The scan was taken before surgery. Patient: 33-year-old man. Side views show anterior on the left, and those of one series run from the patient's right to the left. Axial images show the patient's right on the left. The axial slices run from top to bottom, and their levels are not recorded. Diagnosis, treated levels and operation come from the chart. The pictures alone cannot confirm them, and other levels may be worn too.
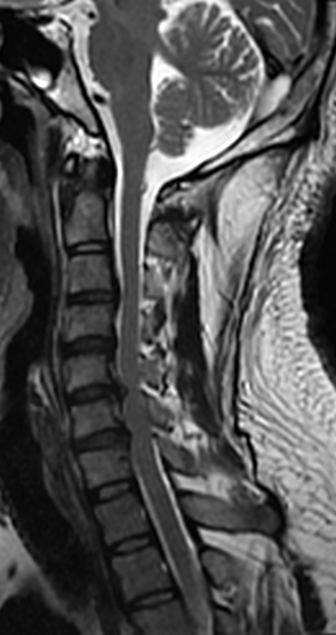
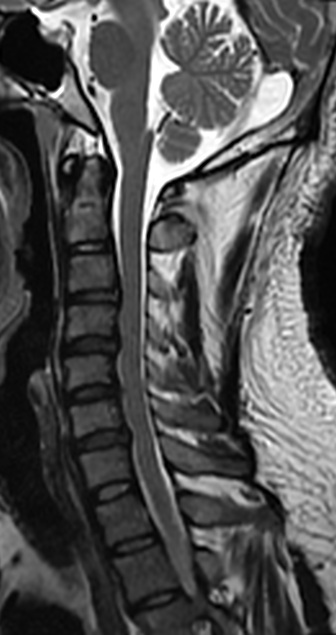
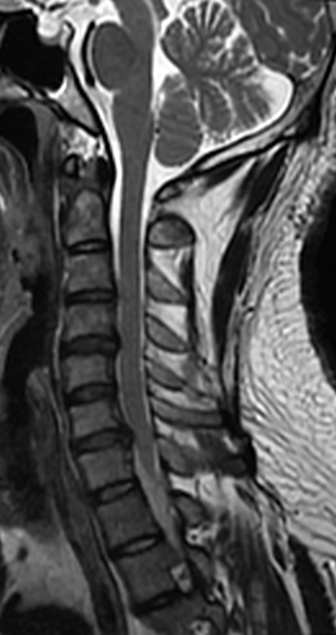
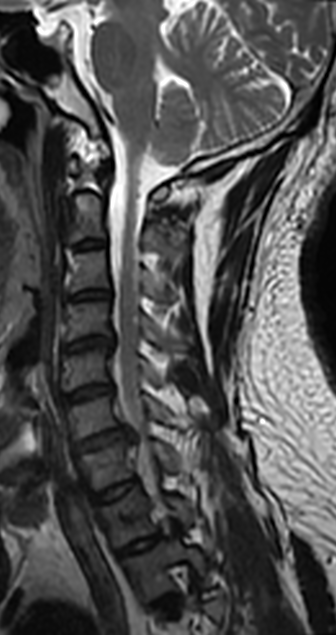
Images 1 to 4: T2-weighted MRI in the sagittal plane.
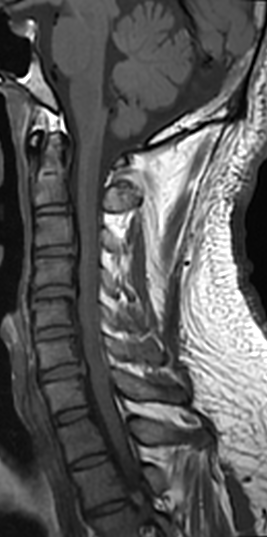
Image 5: sagittal T1-weighted MRI.
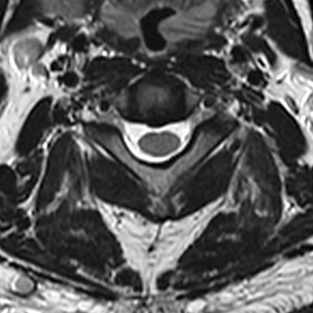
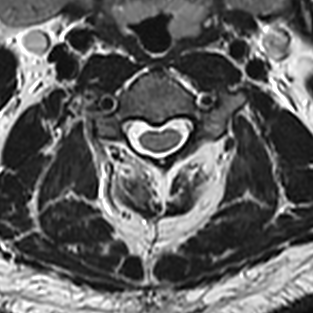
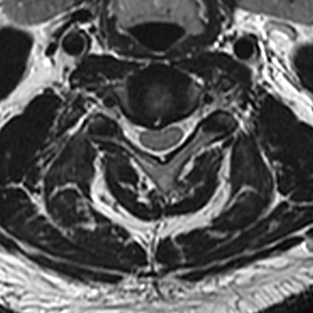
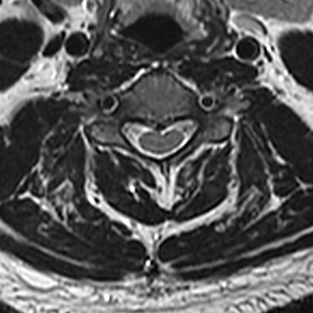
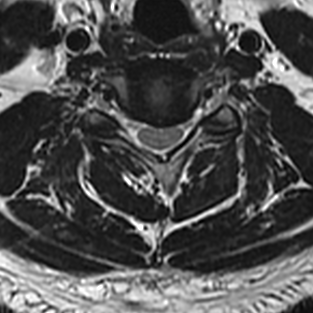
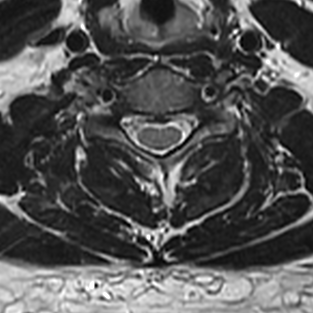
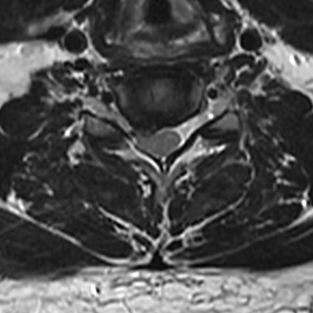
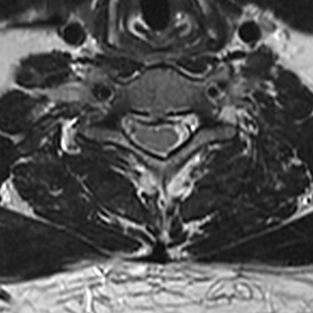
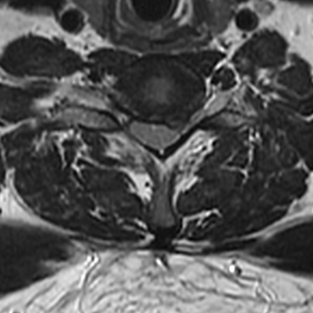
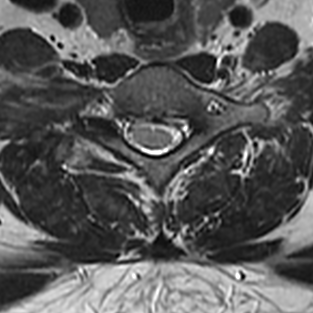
Images 6 to 15: axial T2-weighted MRI.
{"study": "cervical spine", "clinical_diagnosis": "cervical spondylosis", "levels": ["C5-6", "C6-7"], "operation": "anterior cervical discectomy and fusion"}